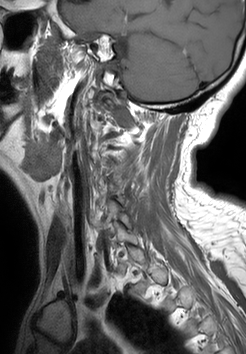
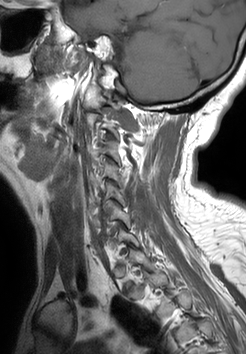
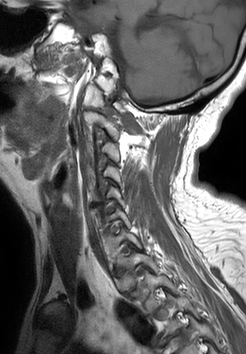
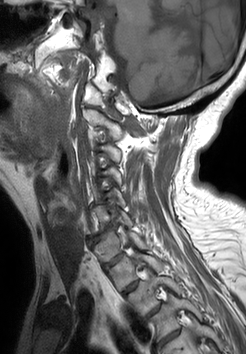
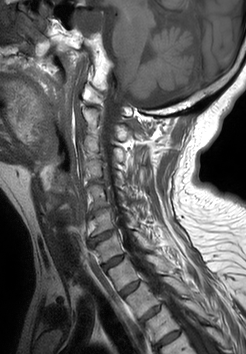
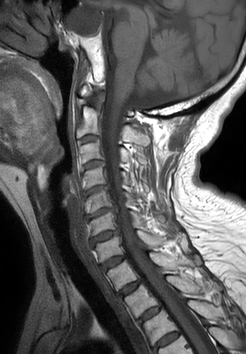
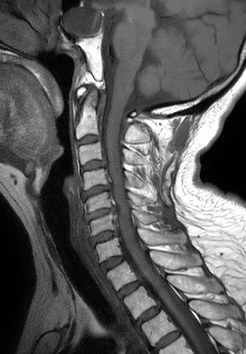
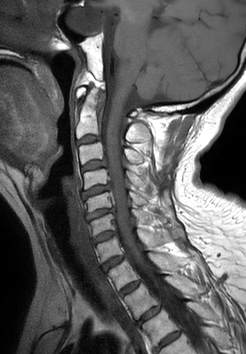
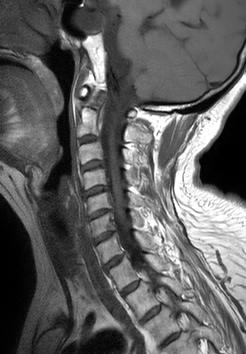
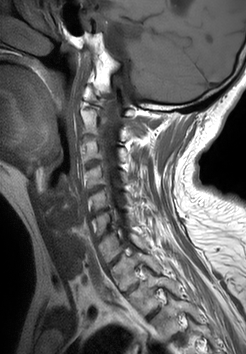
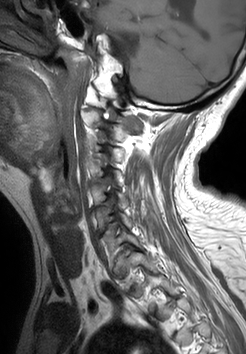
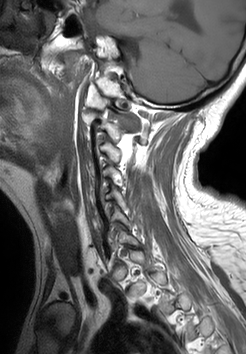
Images 1 to 12: sagittal T1-weighted MRI.
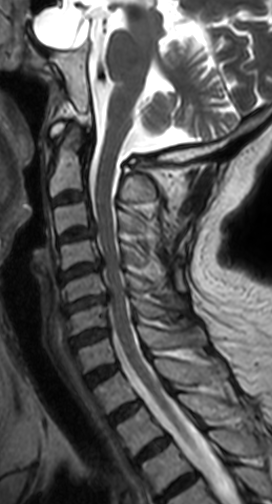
Image 13: sagittal T2-weighted MRI.
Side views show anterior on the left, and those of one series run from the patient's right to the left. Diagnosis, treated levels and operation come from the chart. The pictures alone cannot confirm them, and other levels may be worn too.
- The patient has cervical spondylosis with both myelopathy and radiculopathy.
- The treated levels are C4-5 and C5-6.
- Surgery was anterior cervical discectomy and fusion at C4-5 and C5-6.